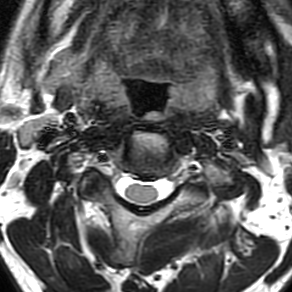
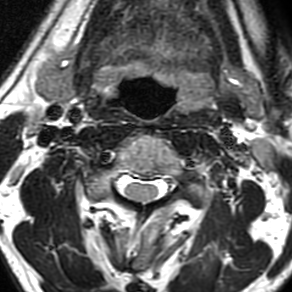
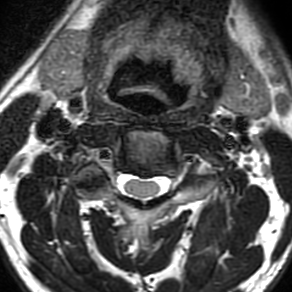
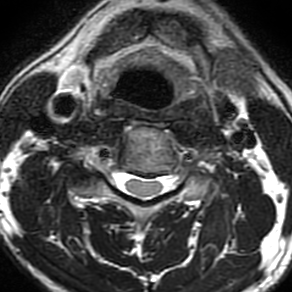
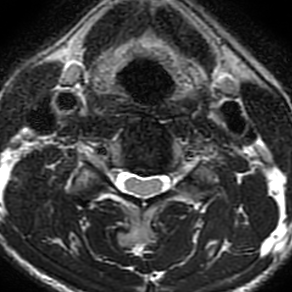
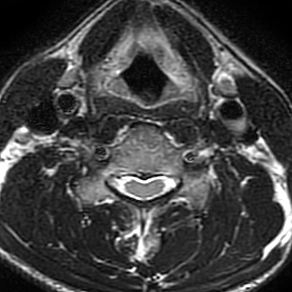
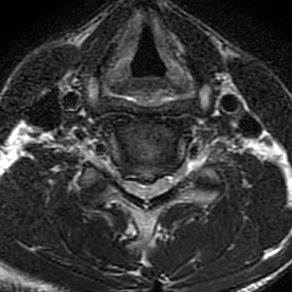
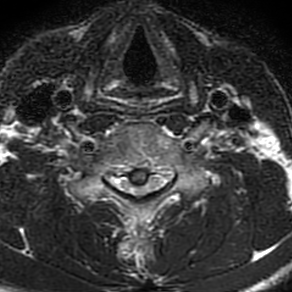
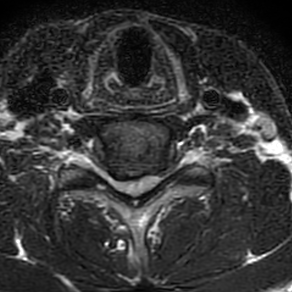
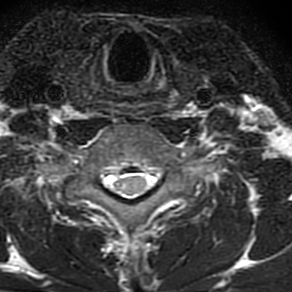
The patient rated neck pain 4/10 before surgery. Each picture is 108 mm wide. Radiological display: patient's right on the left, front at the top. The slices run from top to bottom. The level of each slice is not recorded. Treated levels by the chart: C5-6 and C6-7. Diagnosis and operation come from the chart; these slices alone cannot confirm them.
- Axial T2-weighted MRI of the cervical spine.
- Diagnosis: symptomatic cervical spondylosis.
- Treatment: anterior cervical corpectomy and fusion (ACCF).